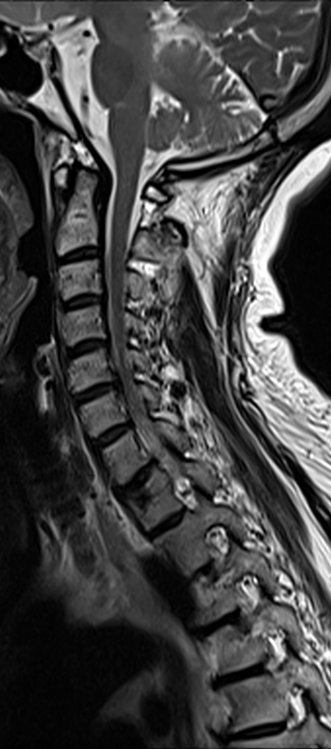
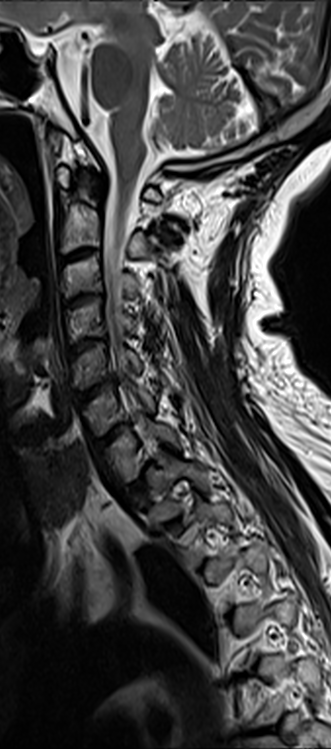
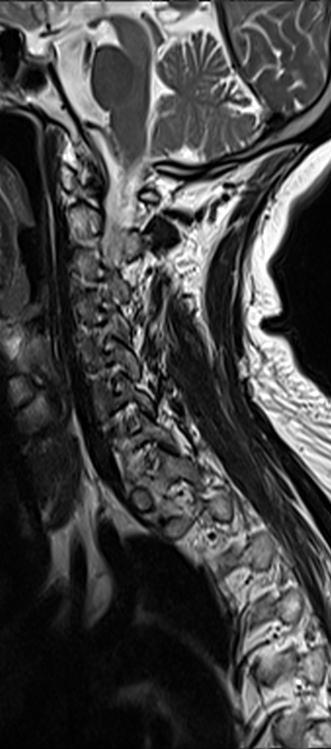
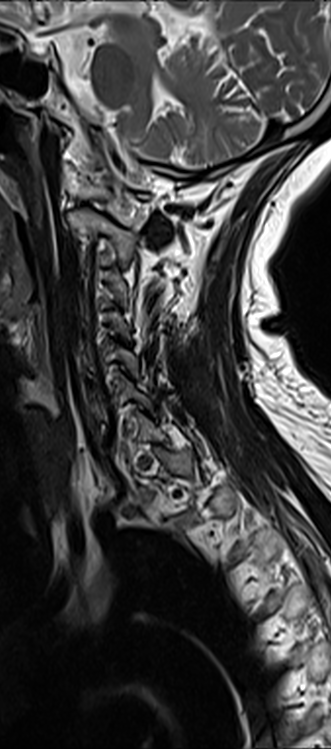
Images 1 to 4: sagittal T2 MRI.
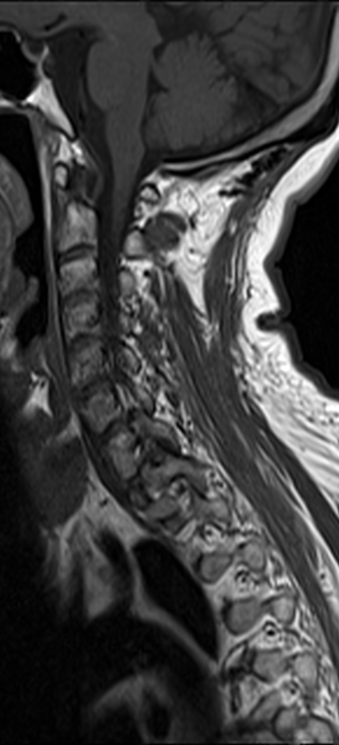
Image 5: T1-weighted MRI in the sagittal plane.
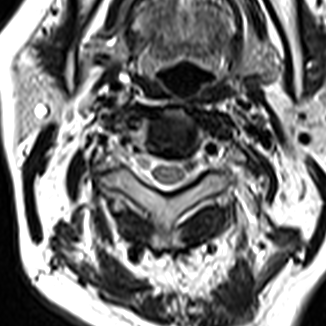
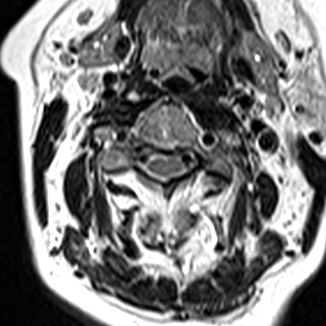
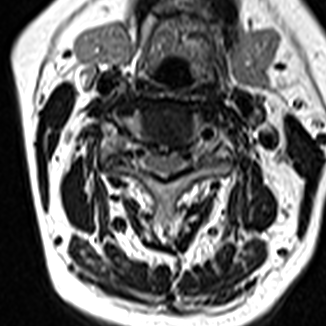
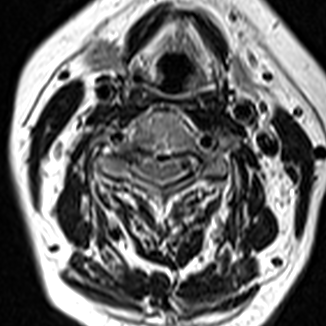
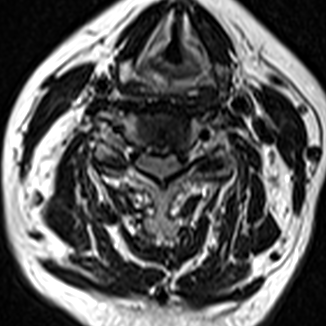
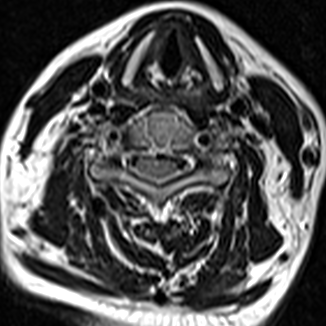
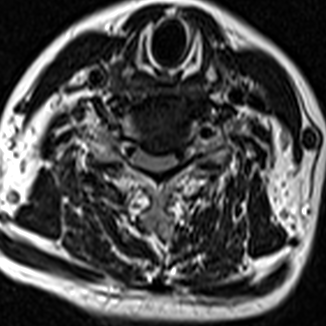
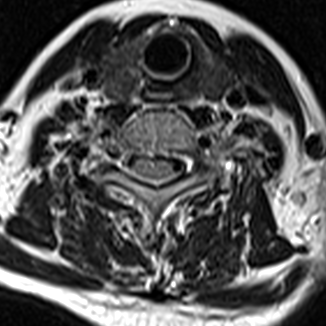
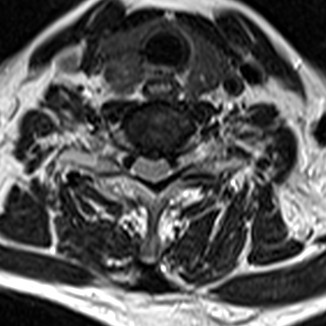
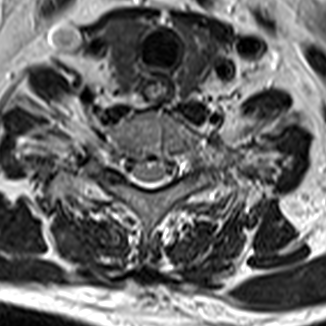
Images 6 to 15: axial T2-weighted MRI.
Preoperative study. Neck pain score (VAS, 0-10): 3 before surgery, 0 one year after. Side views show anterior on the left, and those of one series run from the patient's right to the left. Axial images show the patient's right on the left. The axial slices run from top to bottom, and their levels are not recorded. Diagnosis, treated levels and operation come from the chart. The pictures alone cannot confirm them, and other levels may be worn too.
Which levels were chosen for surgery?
C3-4, C4-5, C5-6 and C6-7.
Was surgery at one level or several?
Four levels.
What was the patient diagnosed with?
Spondylosis of the cervical spine.
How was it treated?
Treatment: anterior cervical discectomy and fusion, C3-4, C4-5, C5-6 and C6-7.